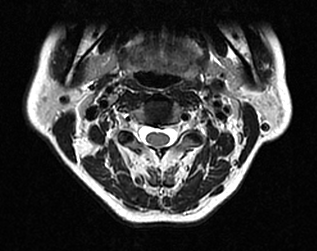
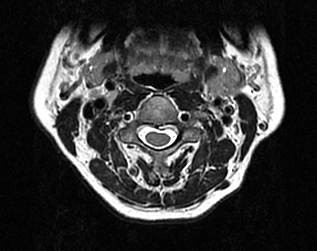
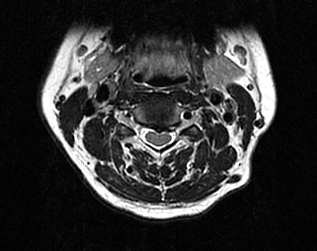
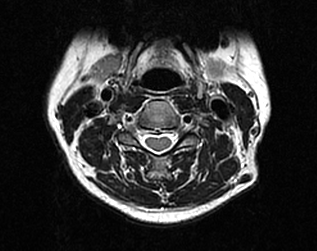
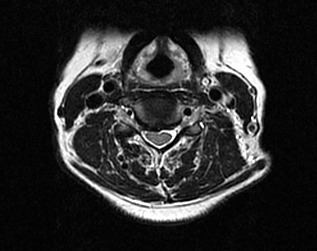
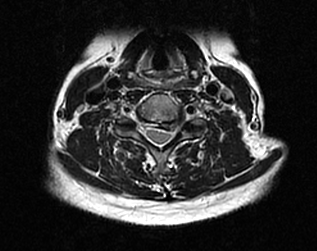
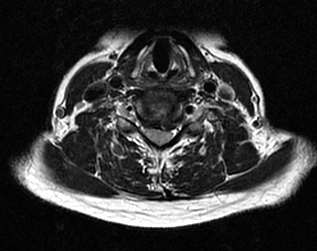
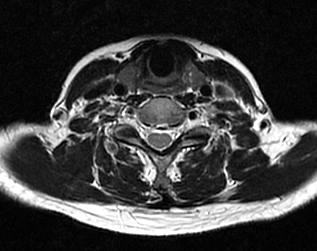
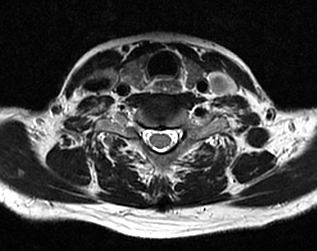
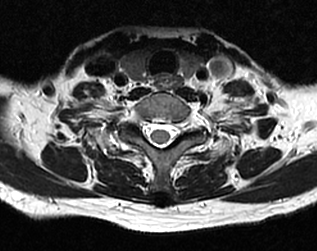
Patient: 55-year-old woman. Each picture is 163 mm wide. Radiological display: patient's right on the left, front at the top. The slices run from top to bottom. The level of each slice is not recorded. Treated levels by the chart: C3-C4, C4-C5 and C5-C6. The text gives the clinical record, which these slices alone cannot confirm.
Axial T2-weighted MRI of the cervical spine. Diagnosis: symptomatic cervical spondylosis.